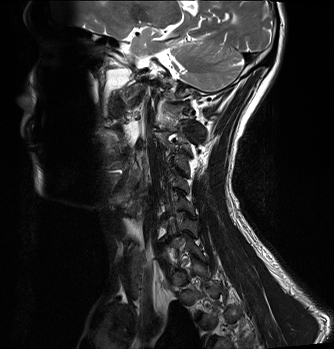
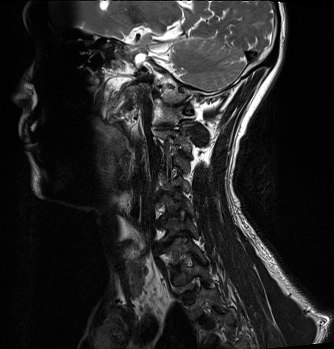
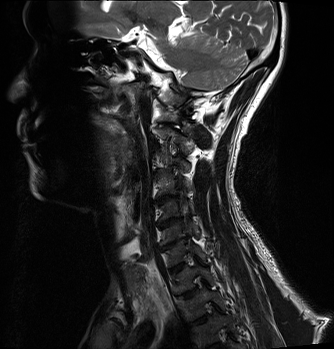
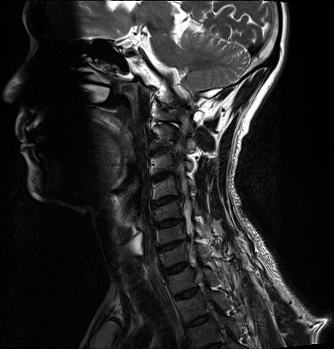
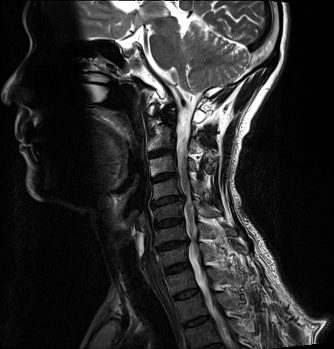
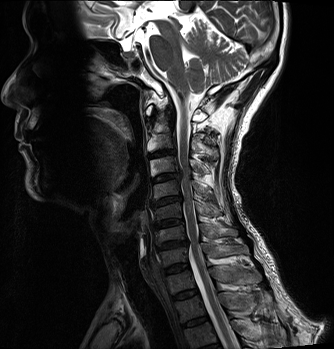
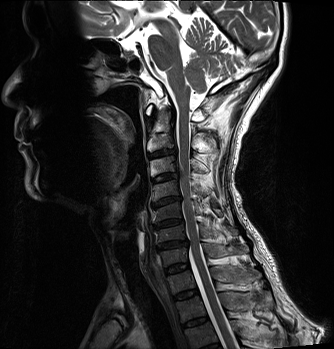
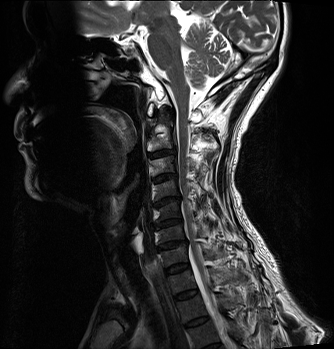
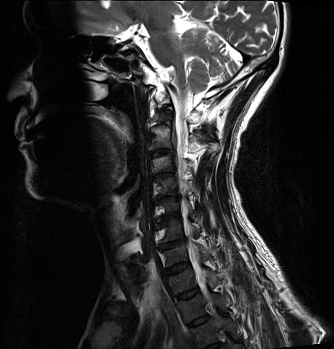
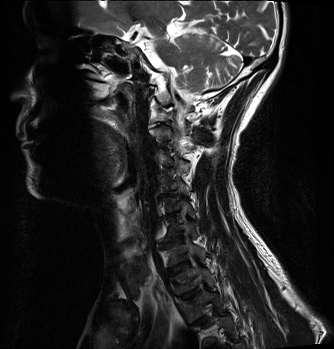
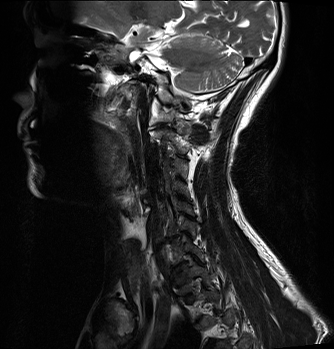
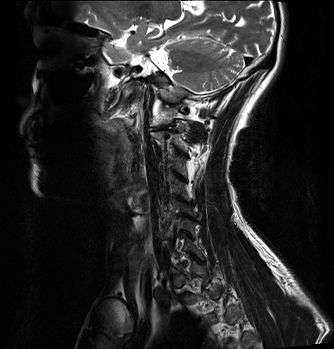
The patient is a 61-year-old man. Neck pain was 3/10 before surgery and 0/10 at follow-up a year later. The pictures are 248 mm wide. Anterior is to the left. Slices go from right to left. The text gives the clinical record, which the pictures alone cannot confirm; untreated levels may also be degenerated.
- Sagittal T2 MRI of the cervical spine.
- The patient has spondylosis of the cervical spine.
- The levels chosen for surgery are C3-C4 and C4-C5.
- Treatment: anterior cervical discectomy and fusion, C3-C4 and C4-C5.